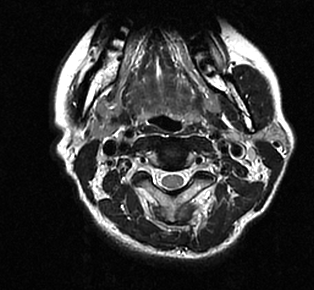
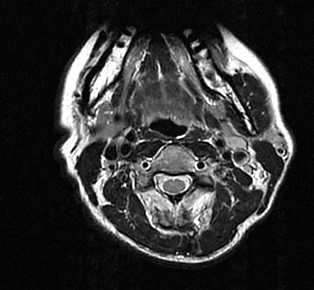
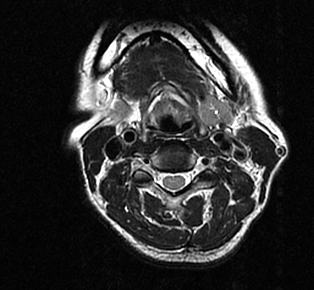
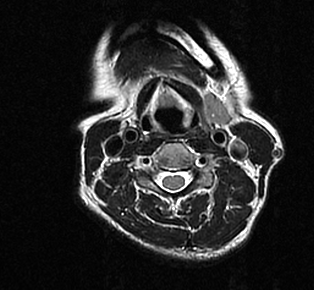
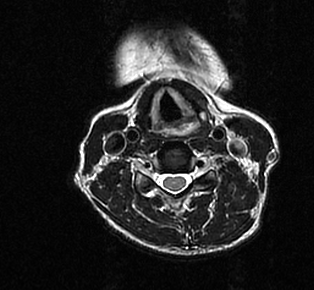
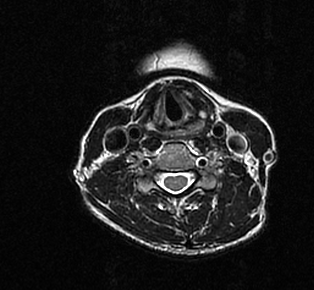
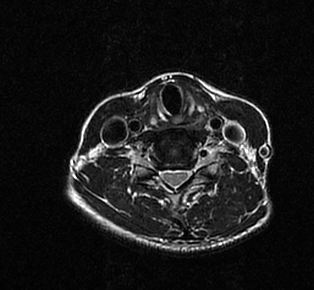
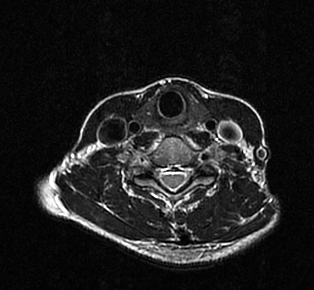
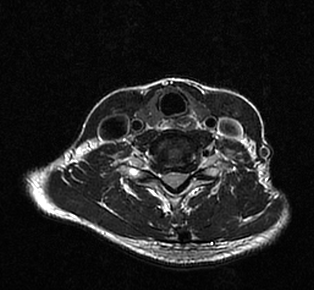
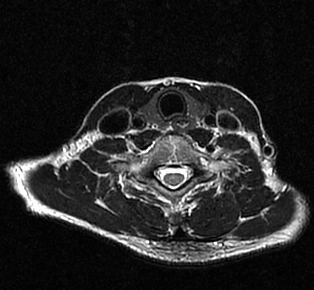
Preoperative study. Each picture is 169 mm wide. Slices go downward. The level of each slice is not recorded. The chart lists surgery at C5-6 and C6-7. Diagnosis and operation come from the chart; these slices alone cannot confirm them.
Study: Axial T2-weighted MRI of the cervical spine.
The clinical diagnosis was spondylosis of the cervical spine. Treatment: anterior discectomy and fusion.